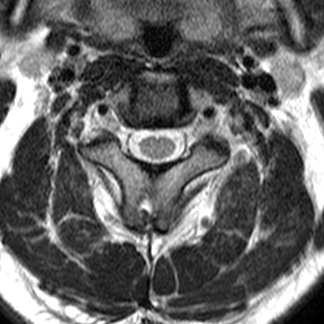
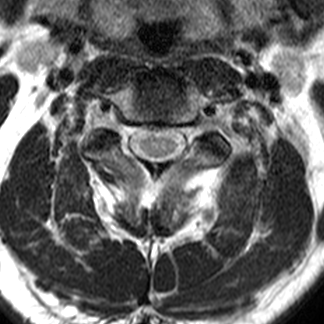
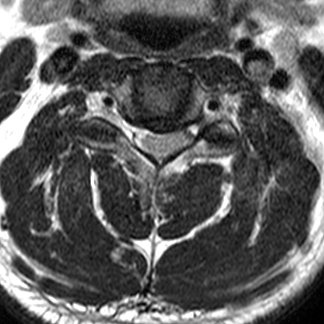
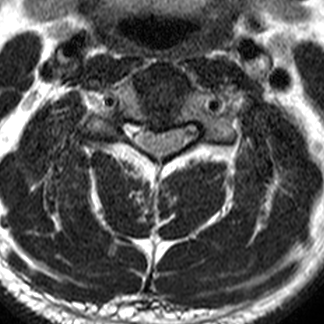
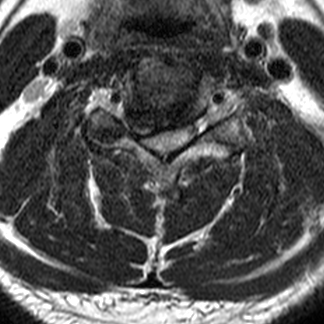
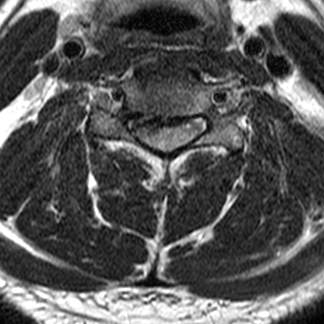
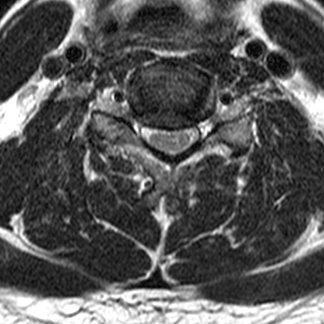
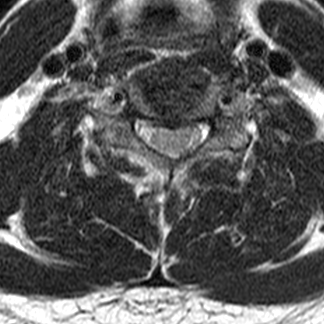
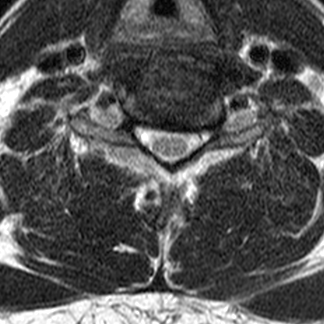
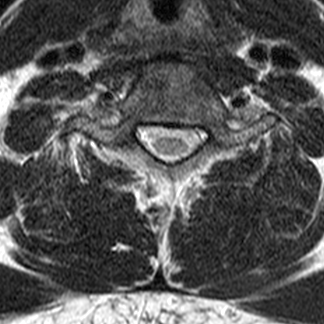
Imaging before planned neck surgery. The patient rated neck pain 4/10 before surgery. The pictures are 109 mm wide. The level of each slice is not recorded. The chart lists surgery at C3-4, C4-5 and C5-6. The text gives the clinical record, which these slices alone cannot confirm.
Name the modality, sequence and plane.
This is an axial T2-weighted MRI of the neck.
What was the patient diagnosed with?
Cervical spondylosis.
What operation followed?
Treatment: hybrid anterior surgery combining discectomy and corpectomy with fusion.